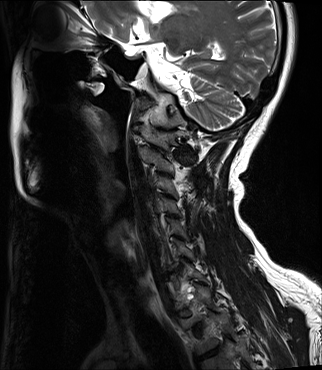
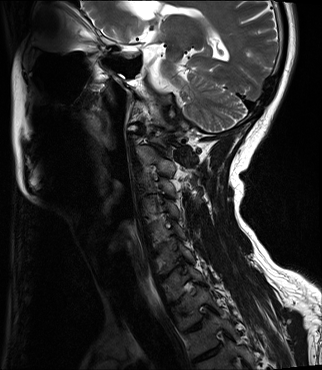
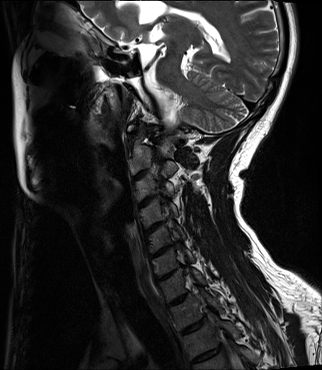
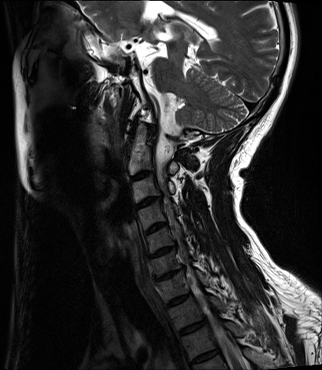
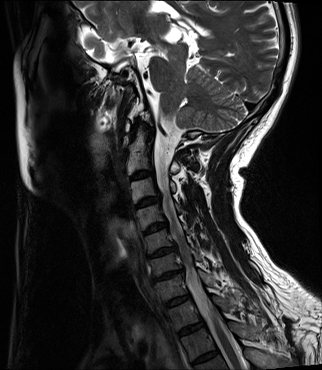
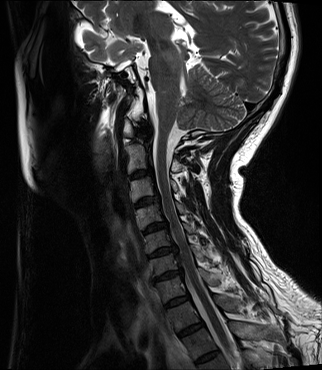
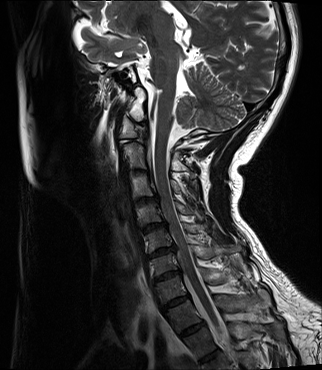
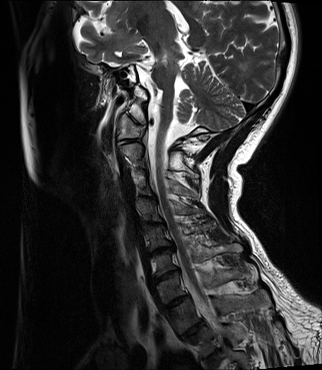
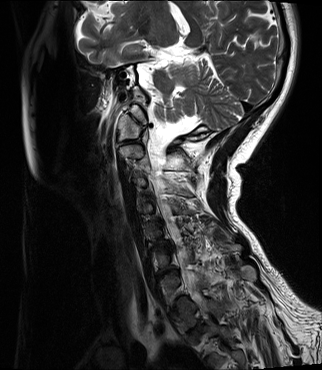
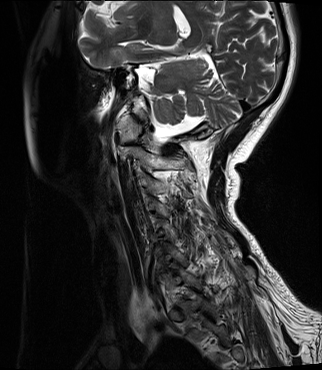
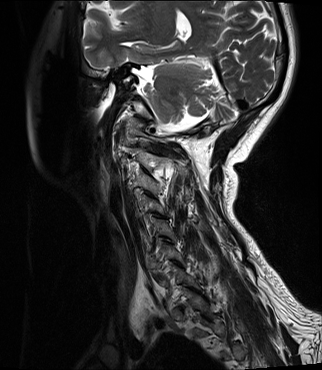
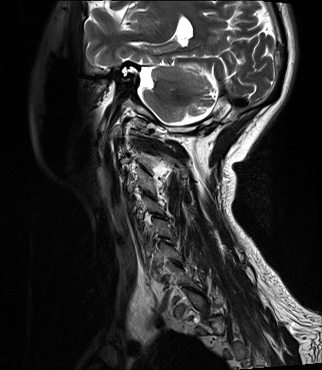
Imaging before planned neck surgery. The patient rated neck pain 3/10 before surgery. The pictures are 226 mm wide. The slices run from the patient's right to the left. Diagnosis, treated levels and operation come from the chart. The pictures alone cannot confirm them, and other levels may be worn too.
- Cervical spine, sagittal T2 MRI.
- Diagnosis: cervical spondylosis.
- Two disc levels were treated: C5-6 and C6-7.